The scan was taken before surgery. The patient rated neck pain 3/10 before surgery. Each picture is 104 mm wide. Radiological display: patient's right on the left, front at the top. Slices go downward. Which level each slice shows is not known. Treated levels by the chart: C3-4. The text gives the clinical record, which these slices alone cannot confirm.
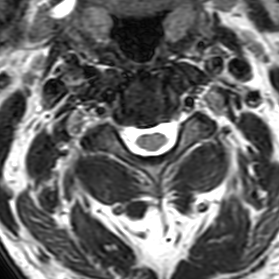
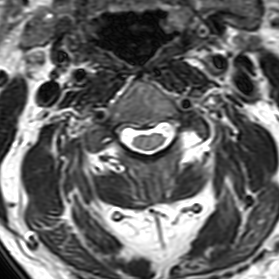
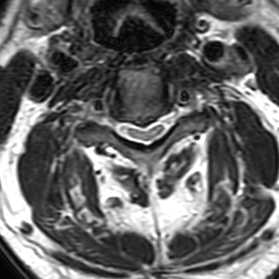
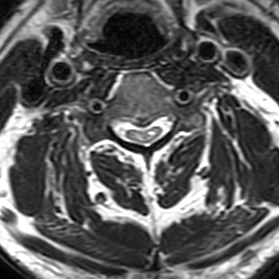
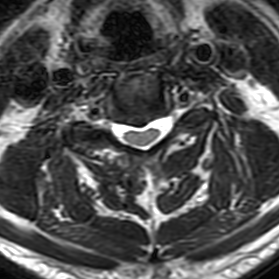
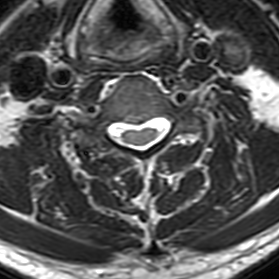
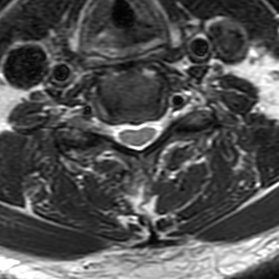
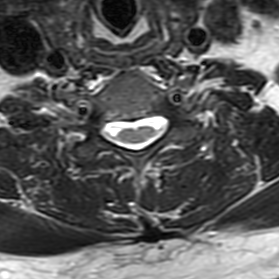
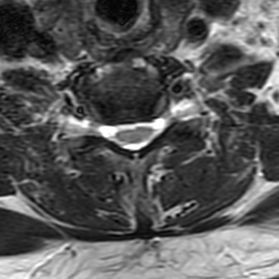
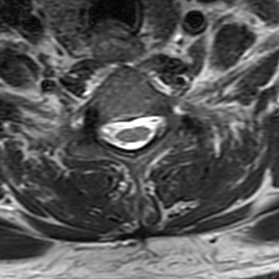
Study: Cervical spine, axial T2-weighted MRI.
Clinical diagnosis: symptomatic cervical spondylosis. The patient went on to ACDF.